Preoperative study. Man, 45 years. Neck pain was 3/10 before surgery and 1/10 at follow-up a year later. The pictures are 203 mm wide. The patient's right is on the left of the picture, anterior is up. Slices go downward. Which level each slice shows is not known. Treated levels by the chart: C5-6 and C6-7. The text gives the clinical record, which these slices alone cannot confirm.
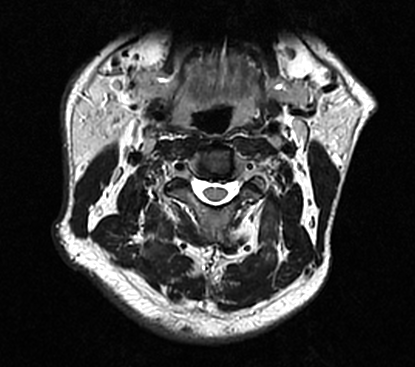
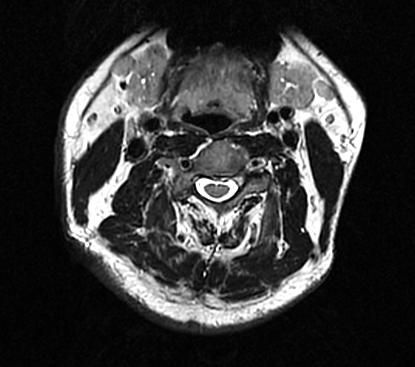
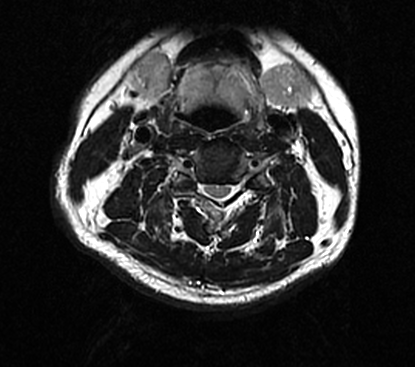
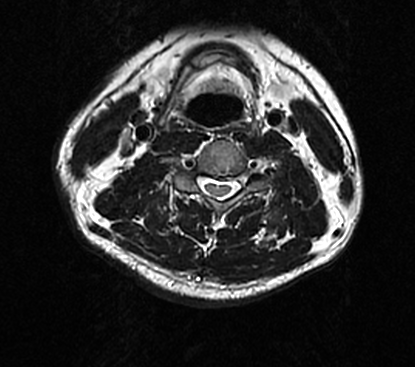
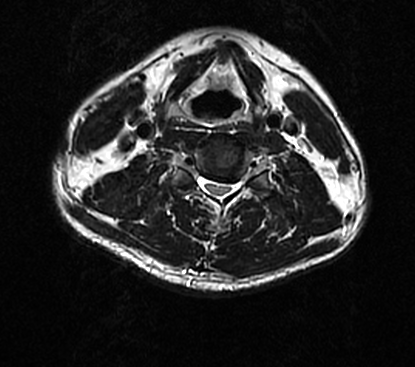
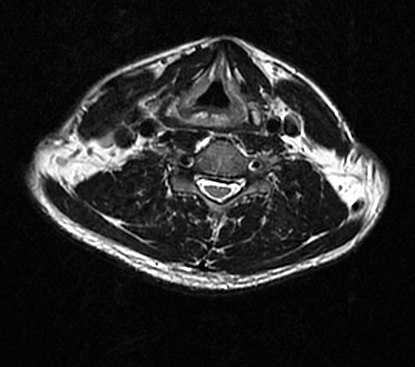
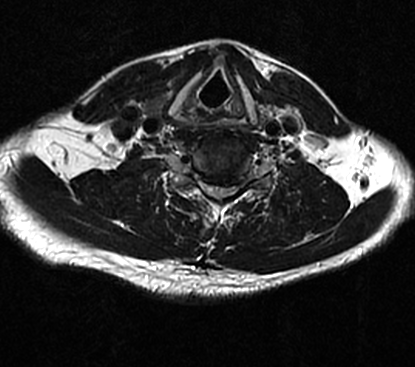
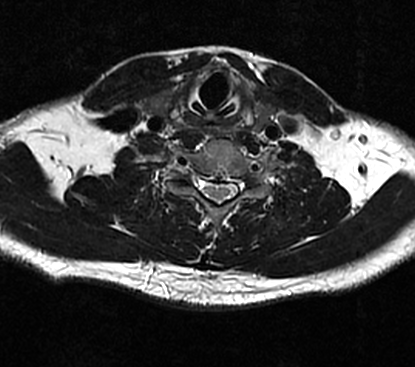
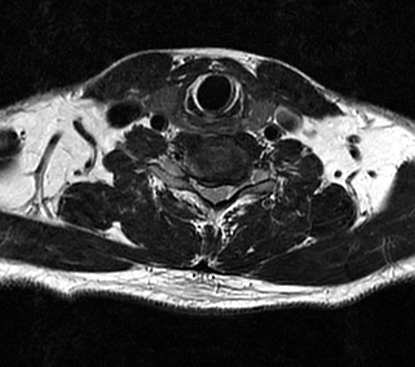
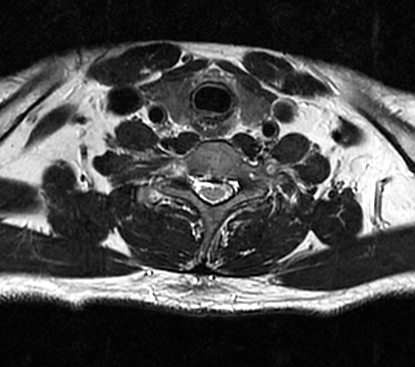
Cervical spine, axial T2-weighted MRI. Diagnosis: spondylosis of the cervical spine. Surgery was ACDF.